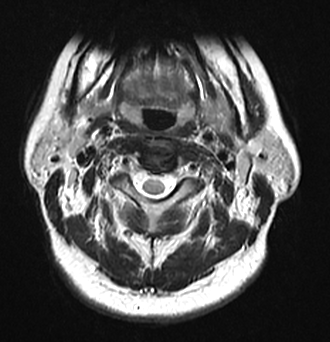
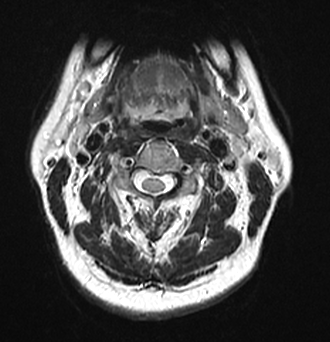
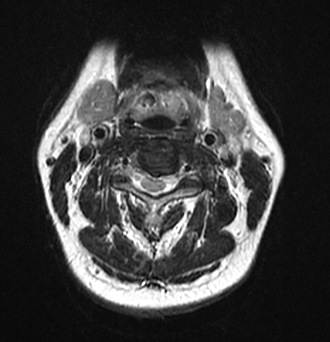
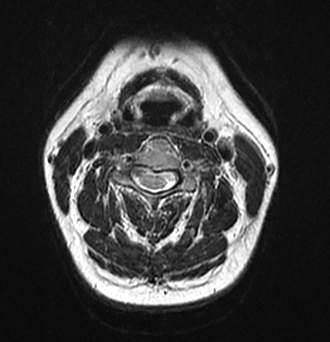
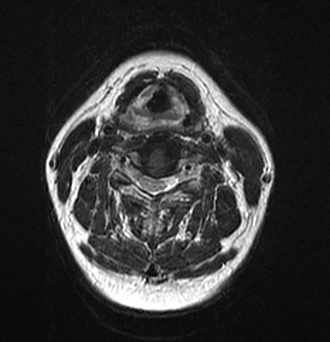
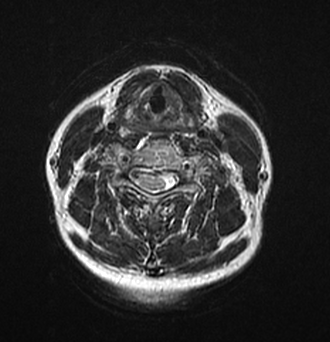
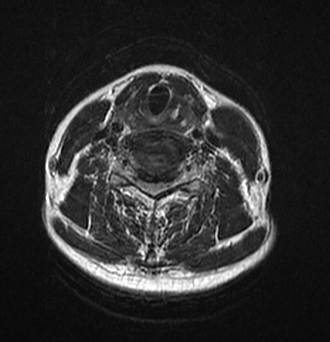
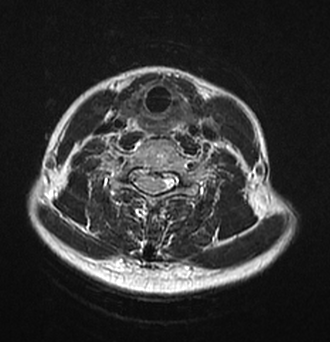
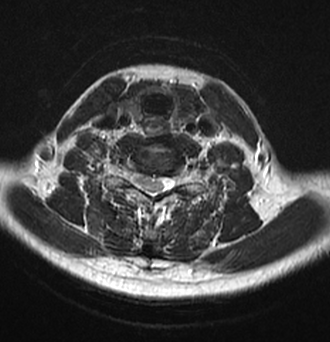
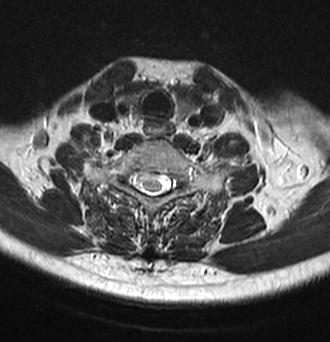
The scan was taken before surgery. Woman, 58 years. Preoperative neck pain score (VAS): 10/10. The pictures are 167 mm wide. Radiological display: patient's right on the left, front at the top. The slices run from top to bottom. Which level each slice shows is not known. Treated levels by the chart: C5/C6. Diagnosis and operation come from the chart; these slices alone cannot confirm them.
Axial T2-weighted MRI of the cervical spine. Diagnosis: spondylosis of the cervical spine. Treatment: anterior discectomy and fusion.